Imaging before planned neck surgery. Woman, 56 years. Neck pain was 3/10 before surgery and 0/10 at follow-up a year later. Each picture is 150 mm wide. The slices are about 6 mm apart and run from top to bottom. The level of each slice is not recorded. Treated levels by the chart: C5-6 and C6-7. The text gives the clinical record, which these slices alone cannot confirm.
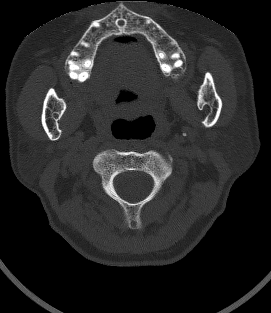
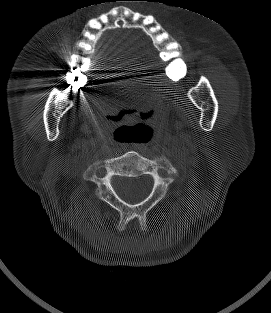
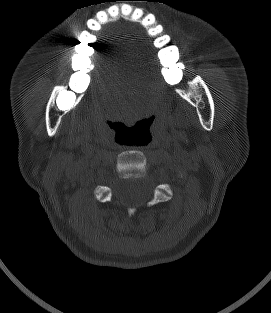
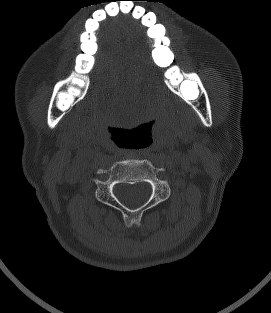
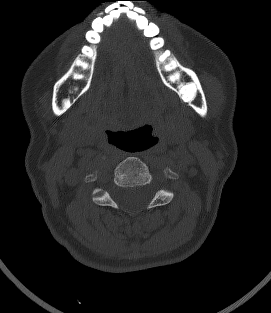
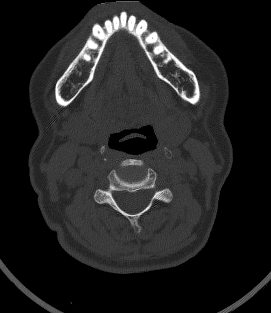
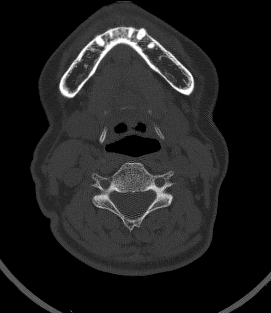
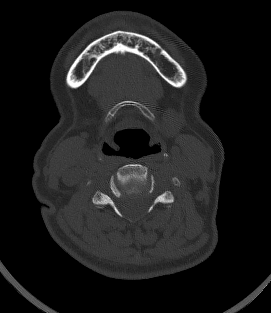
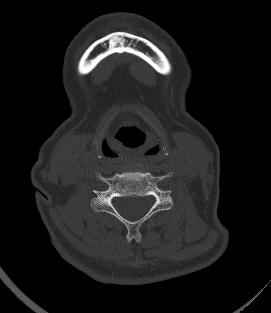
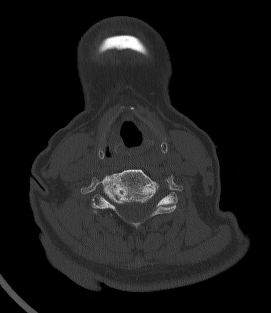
Cervical spine, transverse CT. Diagnosis: symptomatic cervical spondylosis. The patient went on to anterior cervical discectomy and fusion (ACDF).